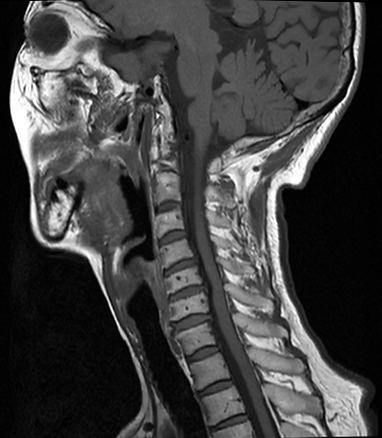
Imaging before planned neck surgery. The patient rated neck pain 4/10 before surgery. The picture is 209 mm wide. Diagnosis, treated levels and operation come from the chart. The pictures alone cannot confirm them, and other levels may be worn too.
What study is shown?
Cervical spine, sagittal T1 MRI.
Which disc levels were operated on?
C5/C6.
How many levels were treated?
One level.
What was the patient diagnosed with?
Symptomatic cervical spondylosis.
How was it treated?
The patient went on to anterior discectomy and fusion at C5/C6.